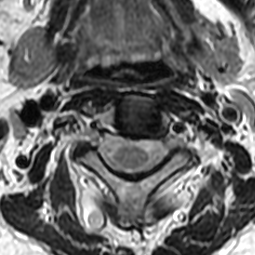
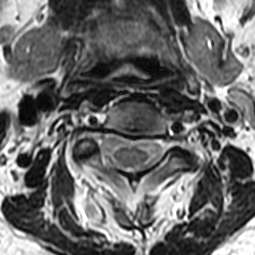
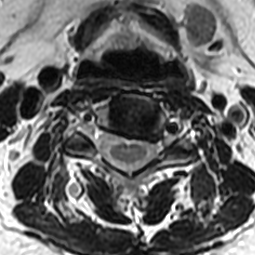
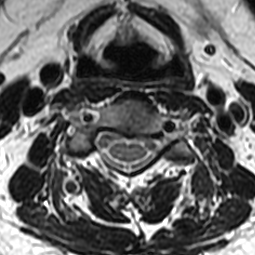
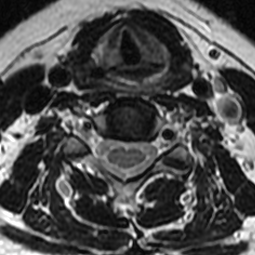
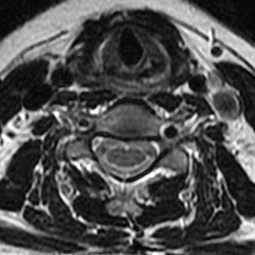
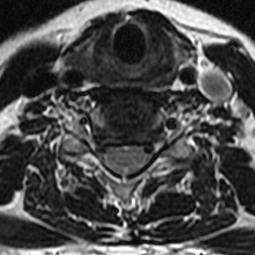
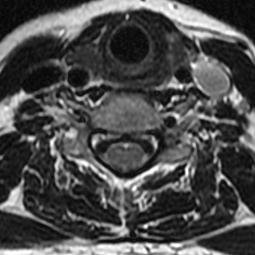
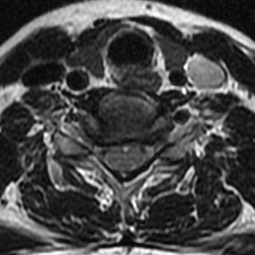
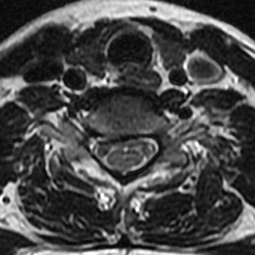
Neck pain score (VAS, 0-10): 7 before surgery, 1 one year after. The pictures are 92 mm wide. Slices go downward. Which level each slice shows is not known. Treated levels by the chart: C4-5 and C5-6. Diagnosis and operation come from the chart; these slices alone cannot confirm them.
- This is an axial T2-weighted MRI of the neck.
- The patient has symptomatic cervical spondylosis.
- Treatment: anterior cervical corpectomy and fusion (ACCF).